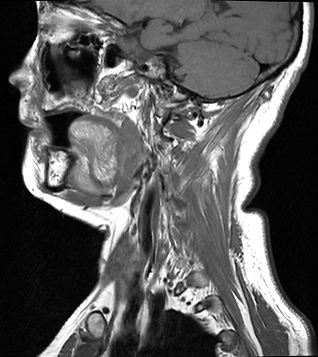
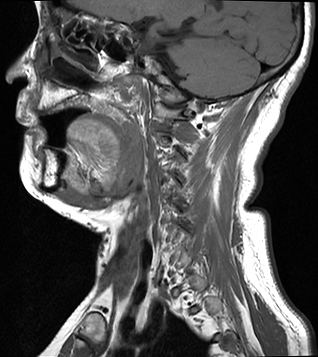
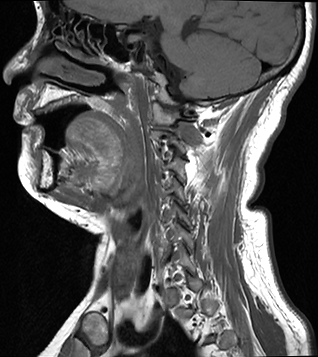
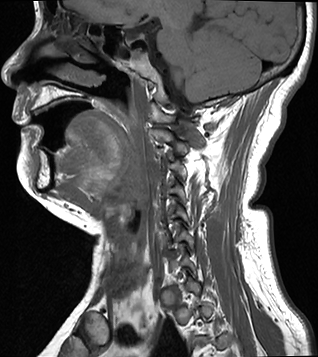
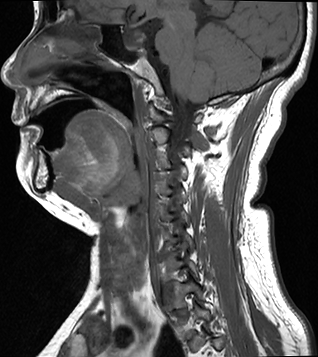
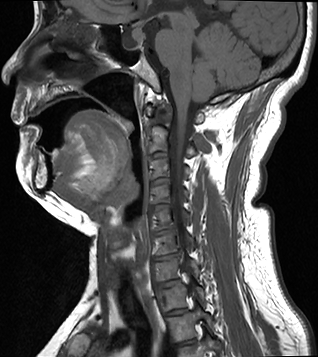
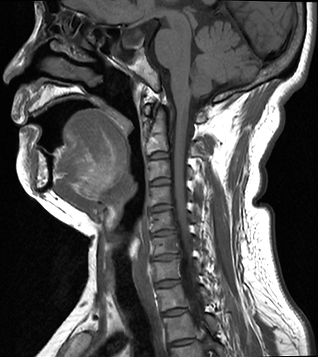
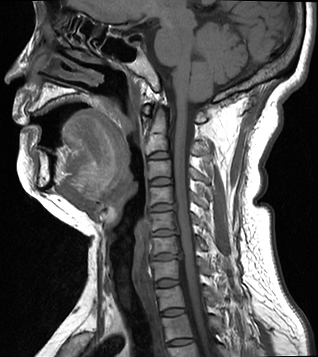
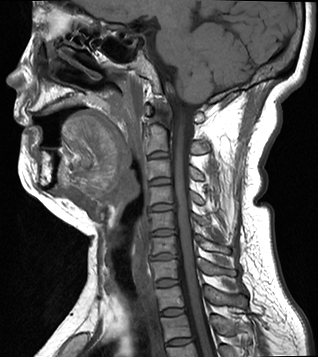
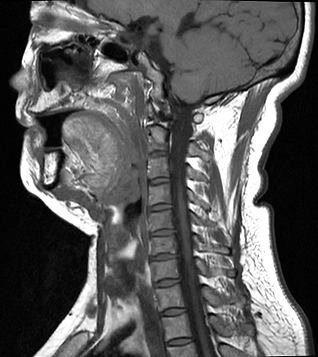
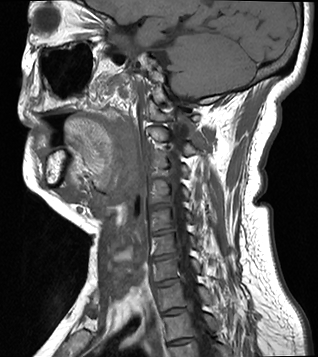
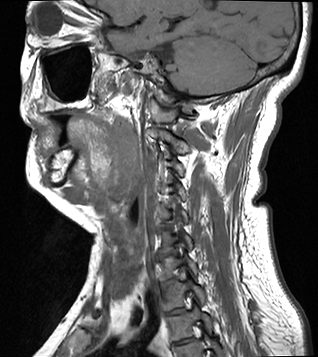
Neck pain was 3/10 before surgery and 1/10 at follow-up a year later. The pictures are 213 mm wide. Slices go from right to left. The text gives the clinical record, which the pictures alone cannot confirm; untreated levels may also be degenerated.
Study: Cervical spine, T1-weighted MRI in the sagittal plane.
The clinical diagnosis was cervical spondylosis. Surgery treated C5-C6 and C6-C7.